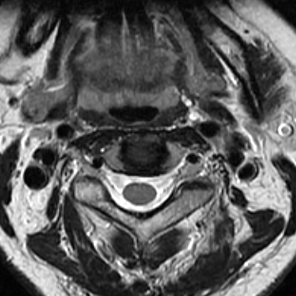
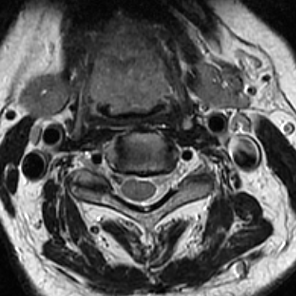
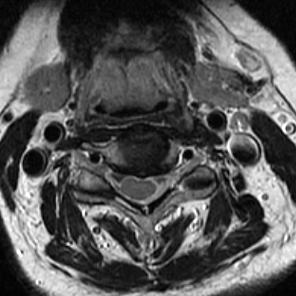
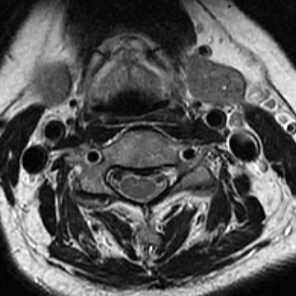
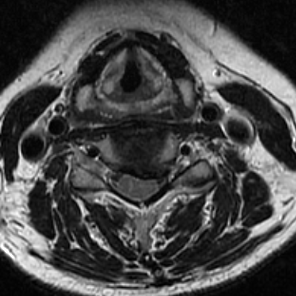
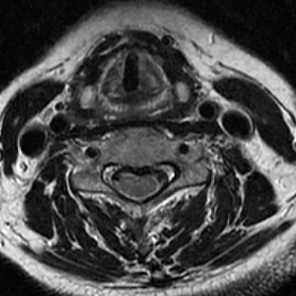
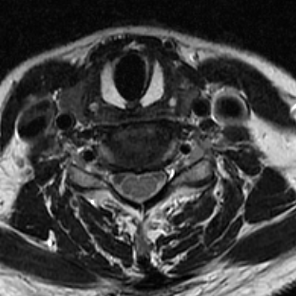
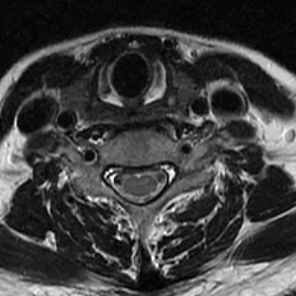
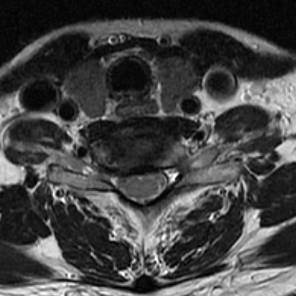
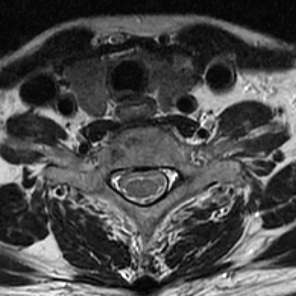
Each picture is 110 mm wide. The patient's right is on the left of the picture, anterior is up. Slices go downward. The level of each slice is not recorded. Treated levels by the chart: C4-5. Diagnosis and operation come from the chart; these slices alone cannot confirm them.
Cervical spine, transverse T2 MRI. The patient has cervical spondylosis. Treatment: anterior discectomy and fusion.